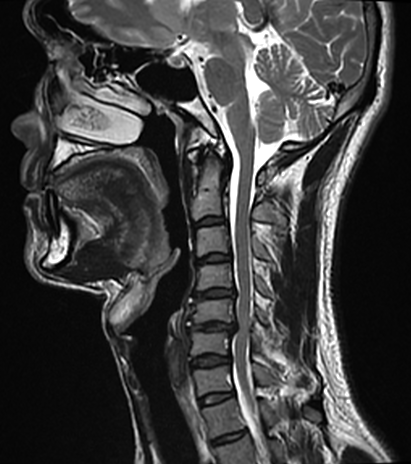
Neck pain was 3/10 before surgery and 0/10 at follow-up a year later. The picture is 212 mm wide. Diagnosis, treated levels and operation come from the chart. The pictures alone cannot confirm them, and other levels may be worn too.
T2-weighted MRI in the sagittal plane of the cervical spine. Clinical diagnosis: spondylosis of the cervical spine. The level chosen for surgery is C5-C6. The patient went on to ACDF at C5-C6.